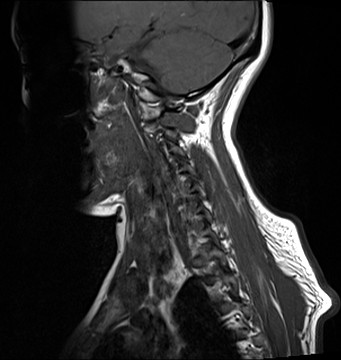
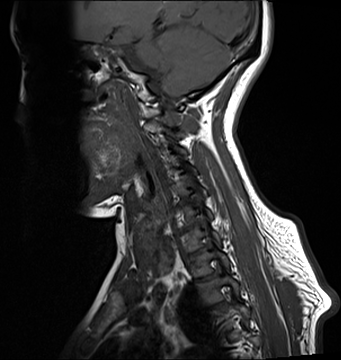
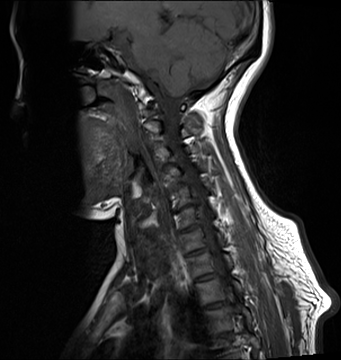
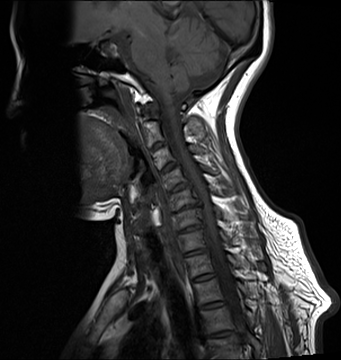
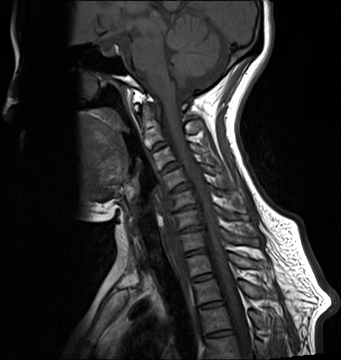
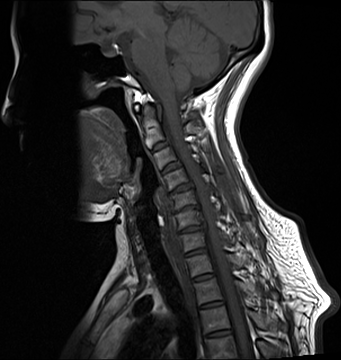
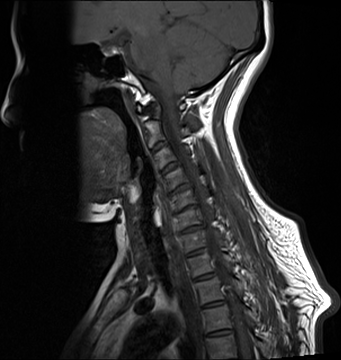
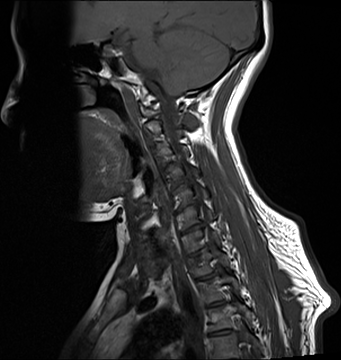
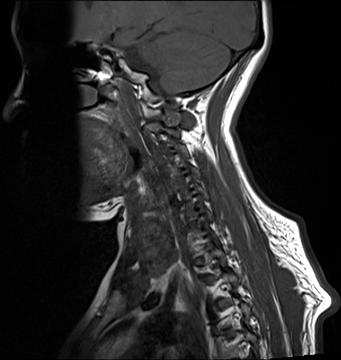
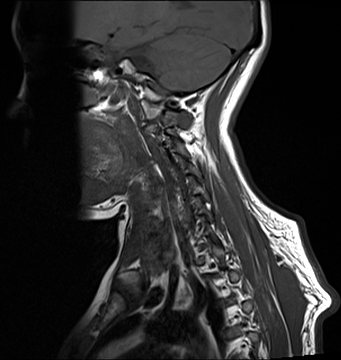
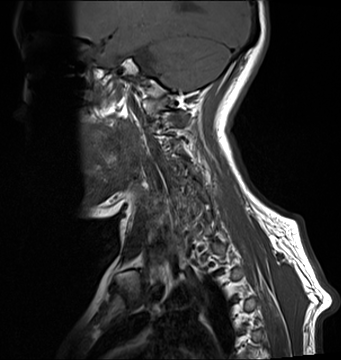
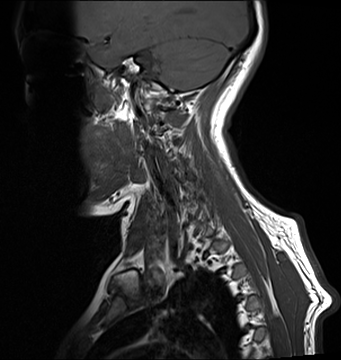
Images 1 to 12: T1-weighted MRI in the sagittal plane.
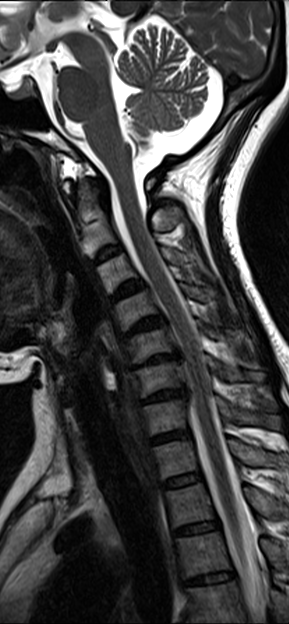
Image 13: sagittal T2-weighted MRI.
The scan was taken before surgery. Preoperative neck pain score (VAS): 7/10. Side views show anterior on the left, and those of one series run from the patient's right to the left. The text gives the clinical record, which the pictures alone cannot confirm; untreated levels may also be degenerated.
- Diagnosis: symptomatic cervical spondylosis.
- The treated level is C5-C6.